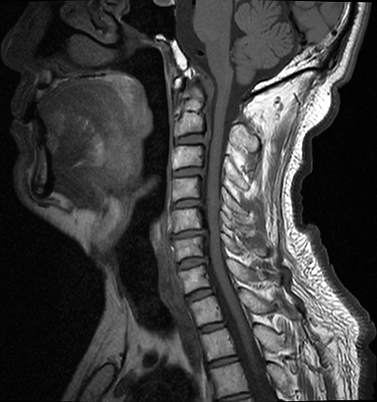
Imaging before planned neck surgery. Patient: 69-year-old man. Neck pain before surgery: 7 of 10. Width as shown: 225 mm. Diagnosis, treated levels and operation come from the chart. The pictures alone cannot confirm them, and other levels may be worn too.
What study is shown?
Cervical spine, sagittal T1-weighted MRI.
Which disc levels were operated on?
C4/C5 and C5/C6.
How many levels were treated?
Two levels.
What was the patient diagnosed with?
Symptomatic cervical spondylosis.
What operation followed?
Surgery was anterior cervical discectomy and fusion at C4/C5 and C5/C6.